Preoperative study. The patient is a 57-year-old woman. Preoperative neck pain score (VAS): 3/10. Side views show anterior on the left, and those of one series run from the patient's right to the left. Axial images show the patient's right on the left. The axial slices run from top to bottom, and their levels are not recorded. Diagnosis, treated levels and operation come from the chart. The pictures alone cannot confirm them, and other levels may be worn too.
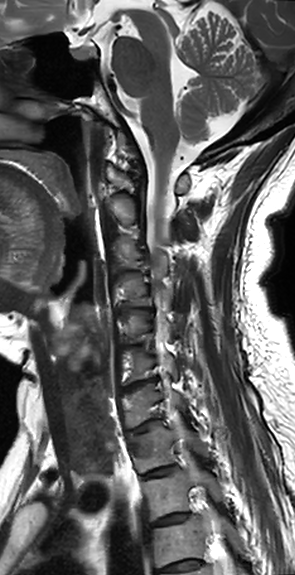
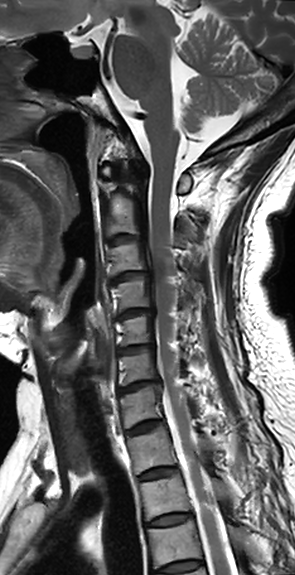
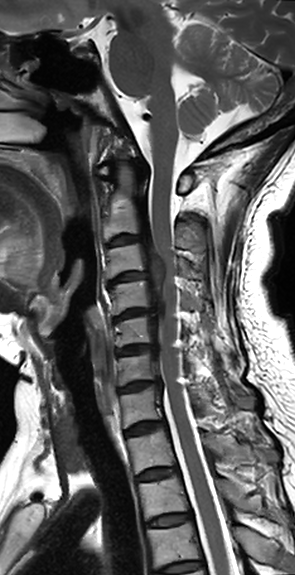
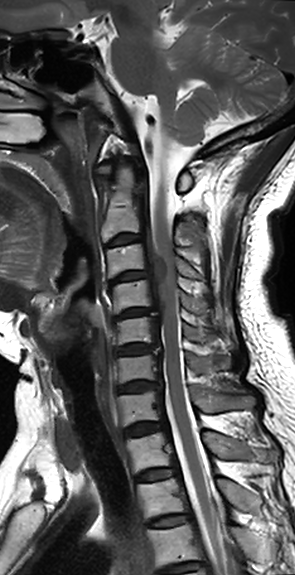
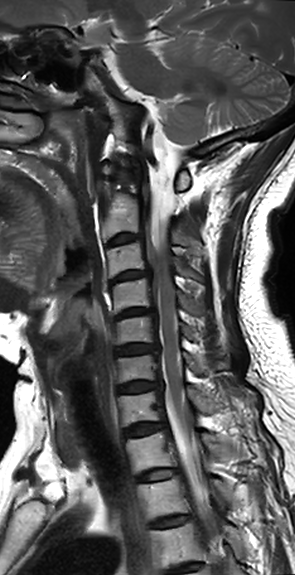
Images 1 to 5: sagittal T2 MRI.
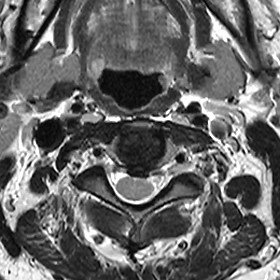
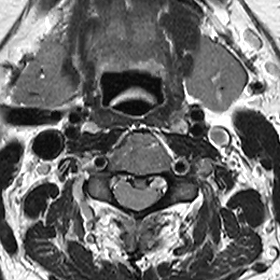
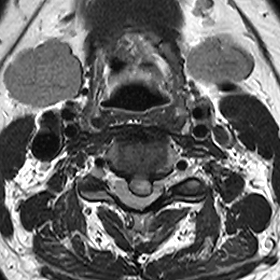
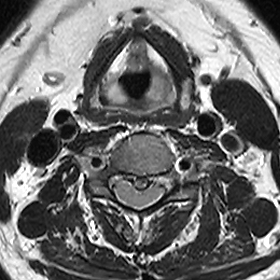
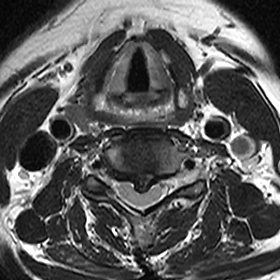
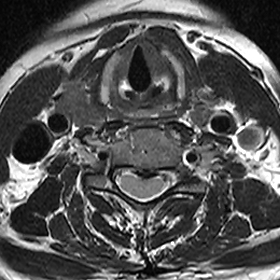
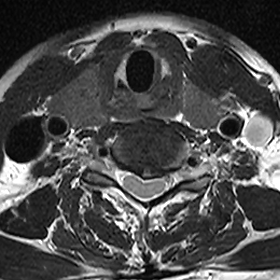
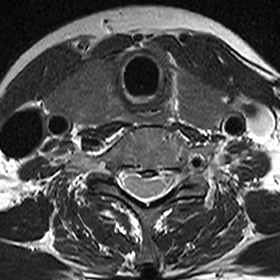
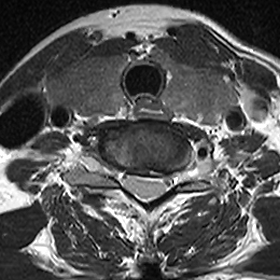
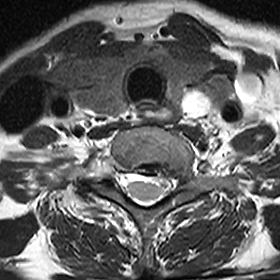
Images 6 to 15: axial T2-weighted MRI.
The patient has spondylosis of the cervical spine. The treated level is C4-5. Surgery was anterior cervical corpectomy and fusion (ACCF).